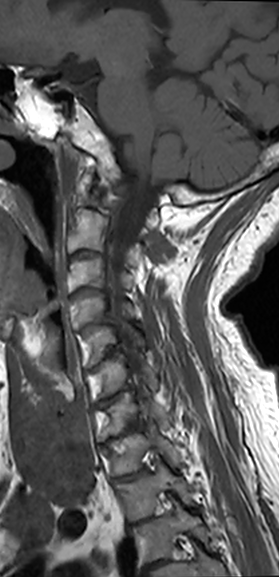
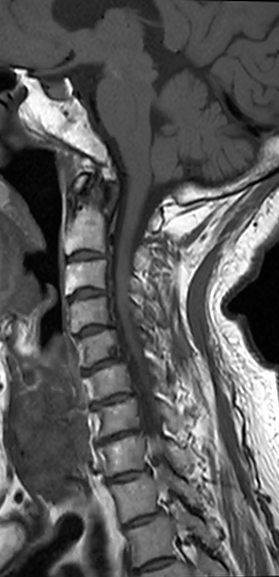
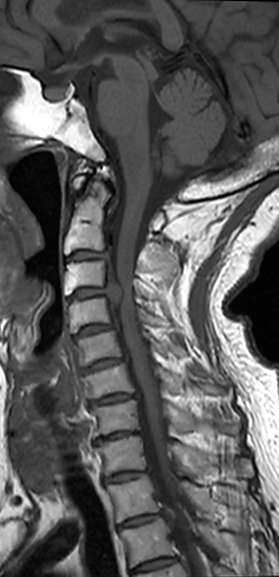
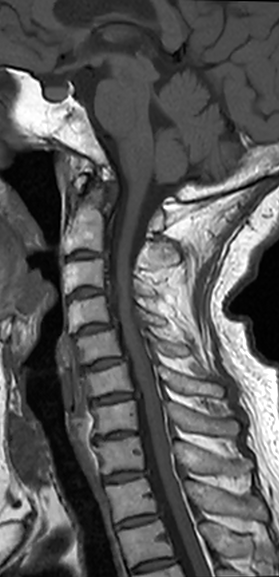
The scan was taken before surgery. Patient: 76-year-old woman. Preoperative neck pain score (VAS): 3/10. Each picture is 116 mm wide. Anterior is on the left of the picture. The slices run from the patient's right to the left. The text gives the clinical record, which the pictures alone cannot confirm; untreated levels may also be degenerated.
{"study": "sagittal T1 MRI", "clinical_diagnosis": "cervical spondylosis", "levels": ["C3-4", "C4-5"], "operation": "anterior cervical discectomy and fusion"}